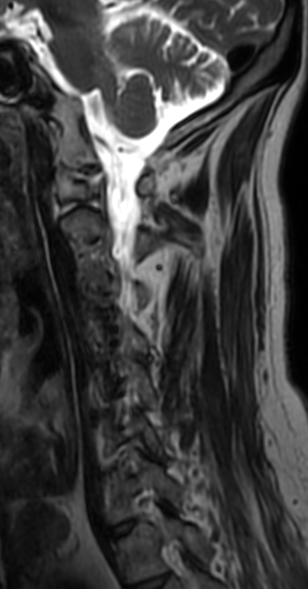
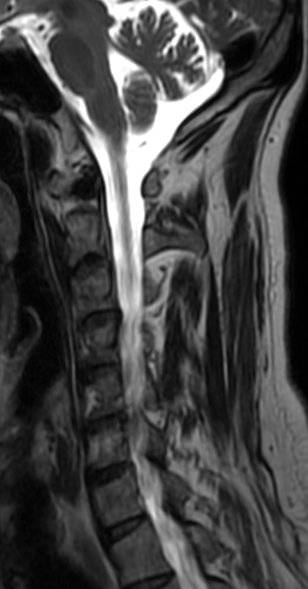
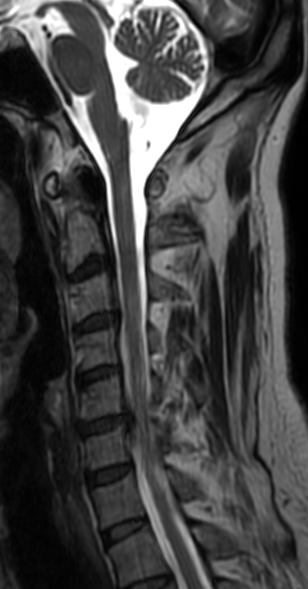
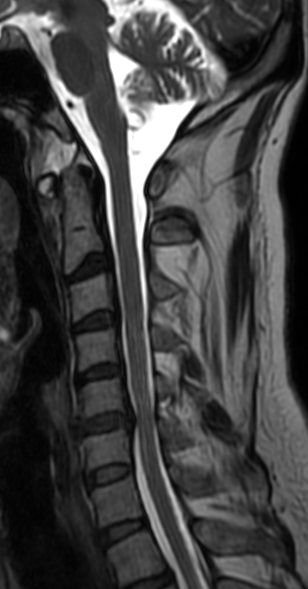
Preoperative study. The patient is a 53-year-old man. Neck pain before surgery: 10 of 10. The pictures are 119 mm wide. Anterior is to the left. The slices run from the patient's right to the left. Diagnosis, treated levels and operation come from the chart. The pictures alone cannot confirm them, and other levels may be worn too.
Cervical spine, sagittal T2-weighted MRI. The patient has cervical spondylosis. Surgery treated C5-6. Surgery was anterior discectomy and fusion at C5-6.